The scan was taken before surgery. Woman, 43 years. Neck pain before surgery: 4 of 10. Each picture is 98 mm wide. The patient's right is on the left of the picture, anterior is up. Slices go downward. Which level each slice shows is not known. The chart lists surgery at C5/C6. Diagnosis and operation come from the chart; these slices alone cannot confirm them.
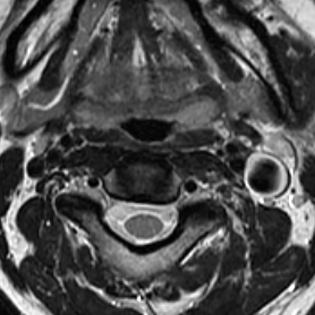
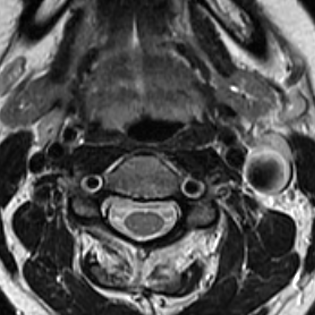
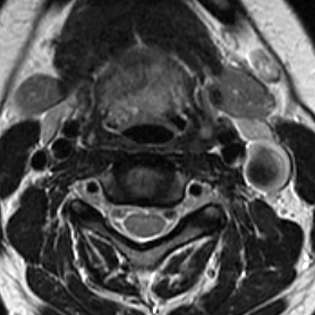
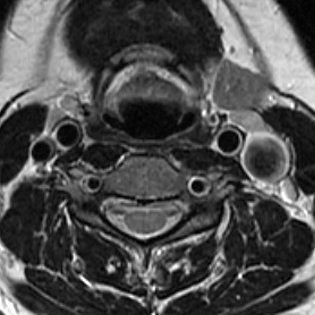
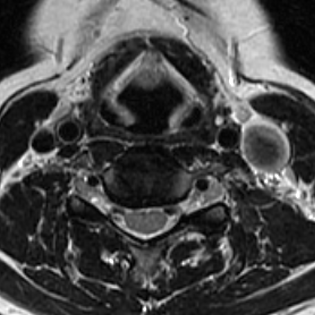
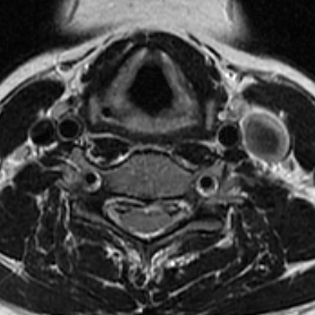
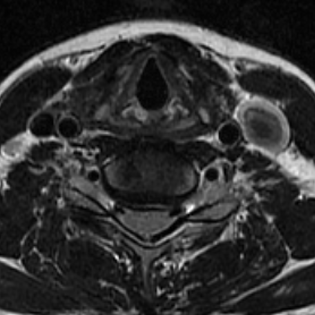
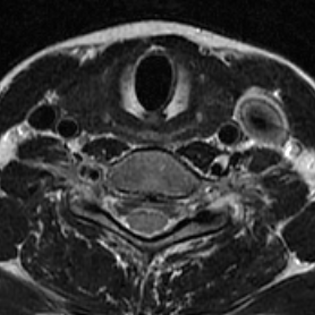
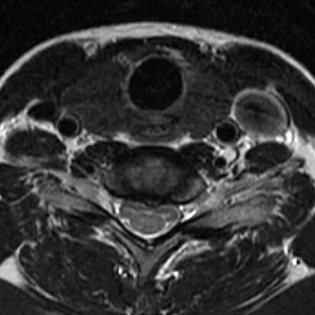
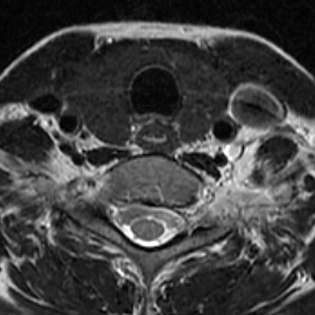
Cervical spine, axial T2-weighted MRI. The clinical diagnosis was cervical spondylosis. Surgery was anterior discectomy and fusion.